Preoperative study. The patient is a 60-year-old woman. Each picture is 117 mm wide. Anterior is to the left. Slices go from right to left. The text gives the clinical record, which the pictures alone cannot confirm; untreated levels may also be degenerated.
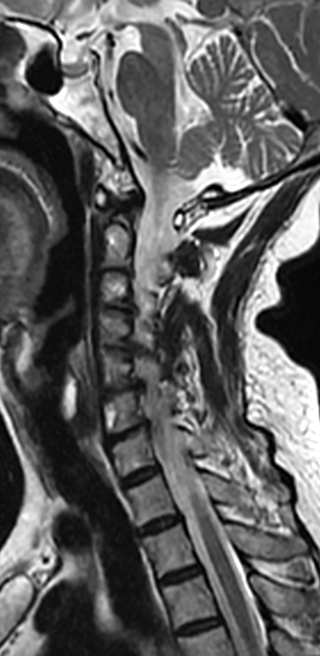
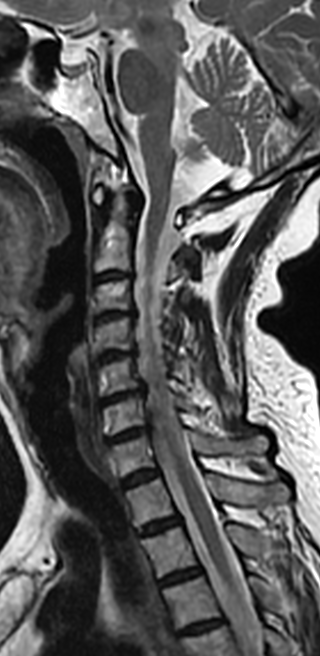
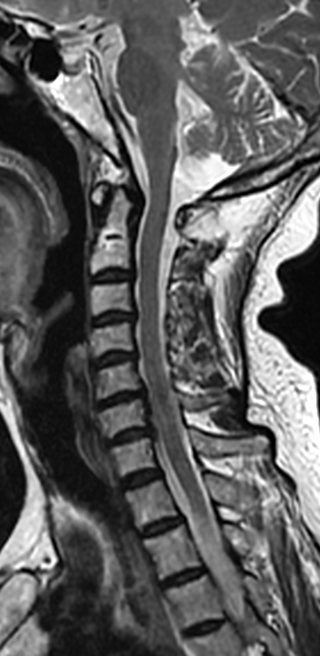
This is a sagittal T2 MRI of the neck. Diagnosis: spondylosis of the cervical spine. The levels chosen for surgery are C5-6 and C6-7. Surgery was ACDF at C5-6 and C6-7.